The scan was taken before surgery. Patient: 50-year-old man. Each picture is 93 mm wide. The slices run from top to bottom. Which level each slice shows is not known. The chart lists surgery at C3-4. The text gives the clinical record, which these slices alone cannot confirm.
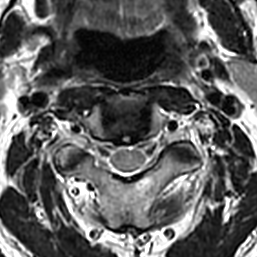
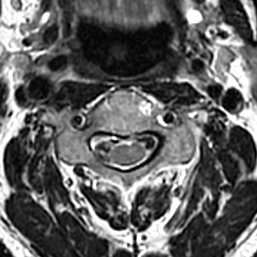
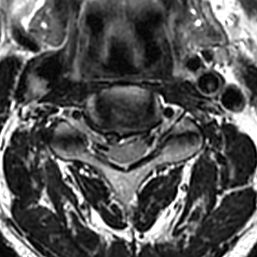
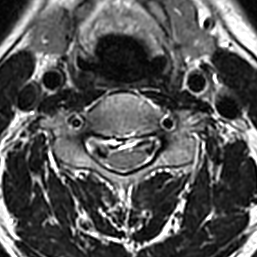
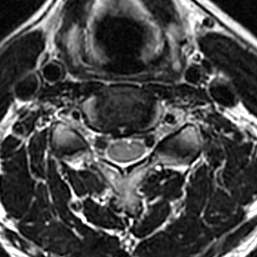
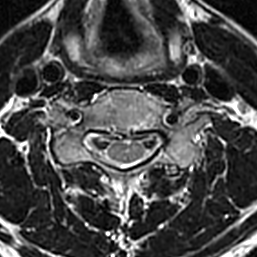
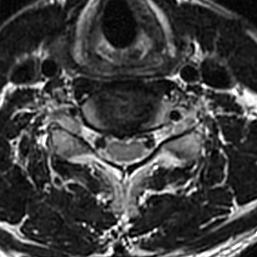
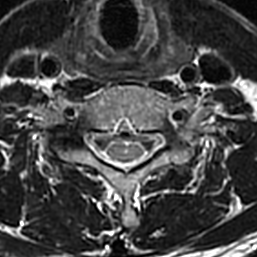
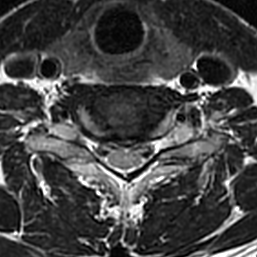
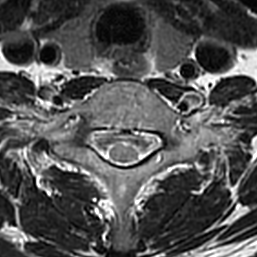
This is a T2-weighted MRI in the axial plane of the neck. The patient has symptomatic cervical spondylosis.